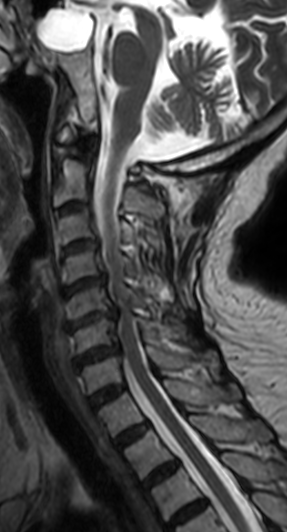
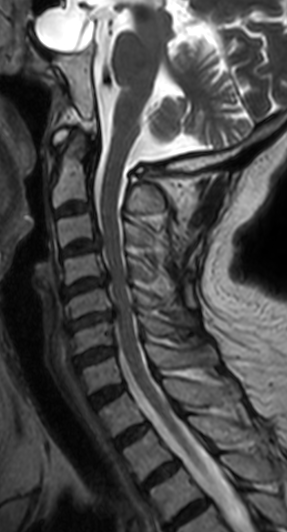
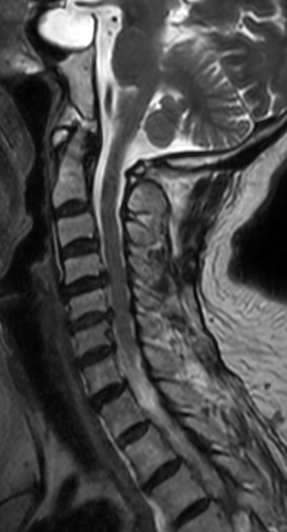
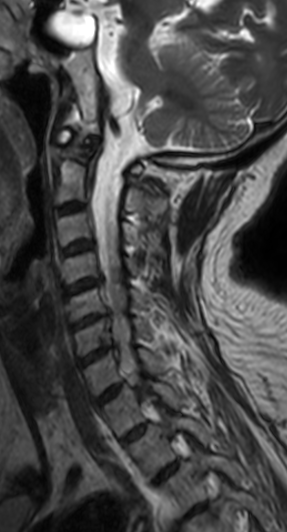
Images 1 to 4: T2-weighted MRI in the sagittal plane.
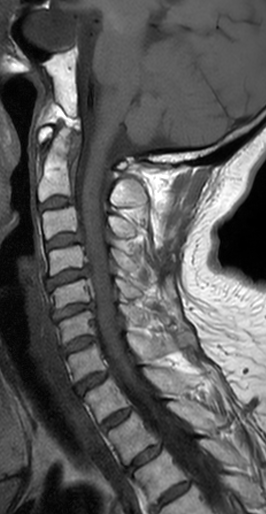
Image 5: sagittal T1-weighted MRI.
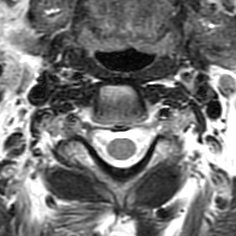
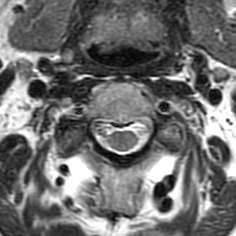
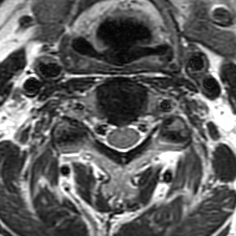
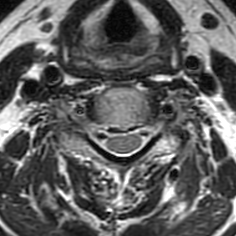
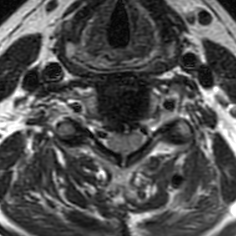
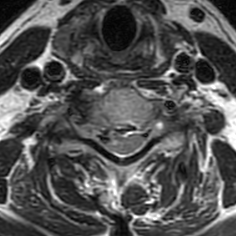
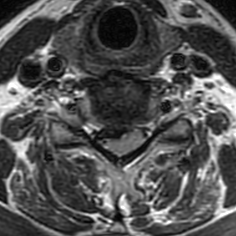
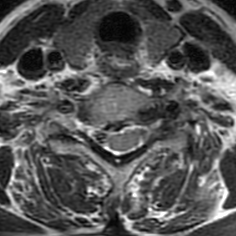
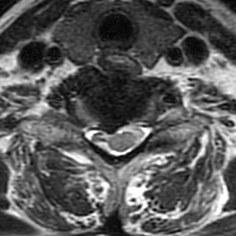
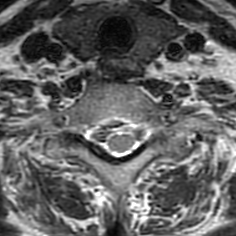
Images 6 to 15: transverse T2 MRI.
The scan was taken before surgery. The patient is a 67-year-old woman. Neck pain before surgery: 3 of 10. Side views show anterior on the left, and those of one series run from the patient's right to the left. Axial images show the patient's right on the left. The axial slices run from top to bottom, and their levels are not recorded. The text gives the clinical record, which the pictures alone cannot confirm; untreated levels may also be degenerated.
The clinical diagnosis was mixed cervical spondylotic myelopathy and radiculopathy. Surgery treated C4-5 and C5-6. The patient went on to anterior cervical discectomy and fusion (ACDF) at C4-5 and C5-6.